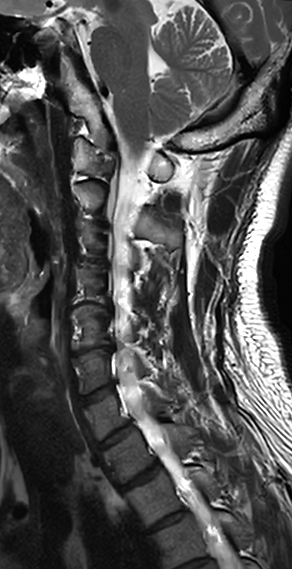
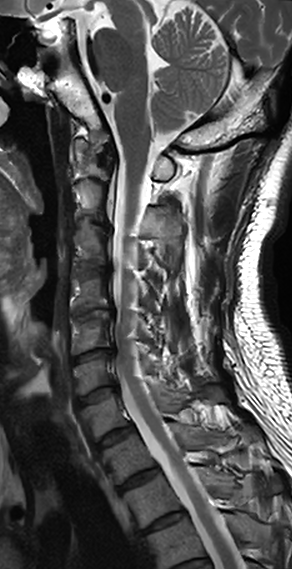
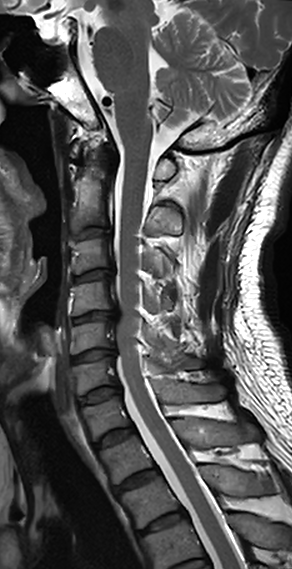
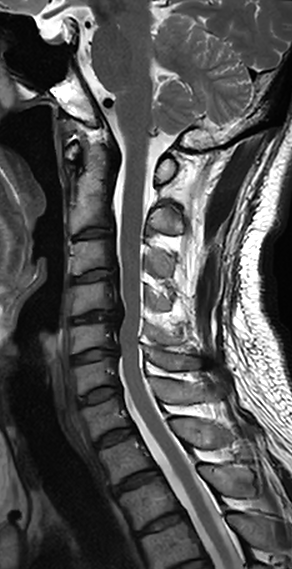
Images 1 to 4: sagittal T2-weighted MRI.
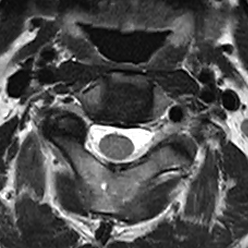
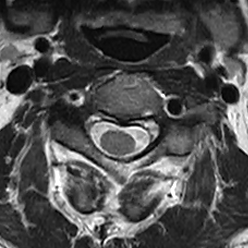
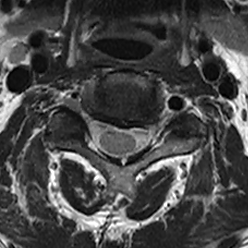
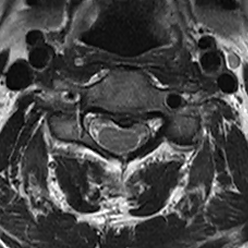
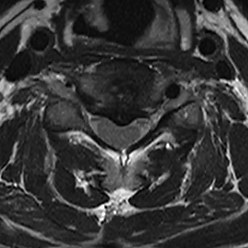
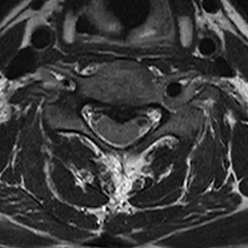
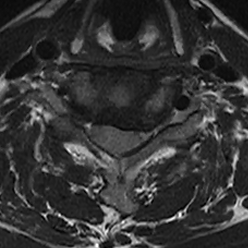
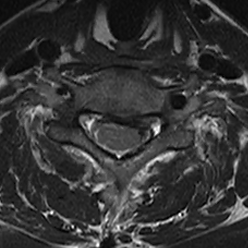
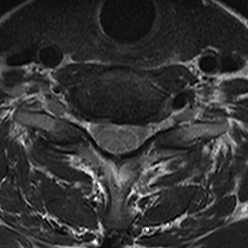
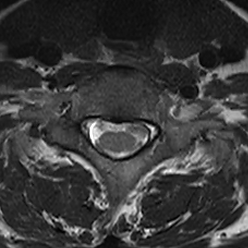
Images 5 to 14: axial T2-weighted MRI.
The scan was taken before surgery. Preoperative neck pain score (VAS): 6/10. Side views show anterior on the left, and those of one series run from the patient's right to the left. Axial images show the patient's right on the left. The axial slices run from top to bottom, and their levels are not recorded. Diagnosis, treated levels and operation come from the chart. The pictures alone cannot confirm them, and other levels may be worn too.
Diagnosis: spondylosis of the cervical spine. Two disc levels were treated: C4-C5 and C5-C6.